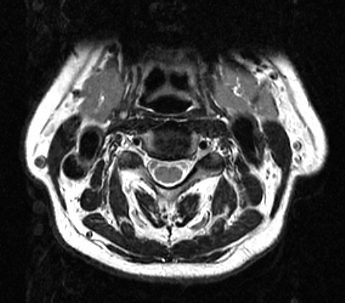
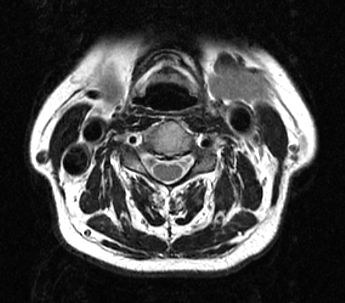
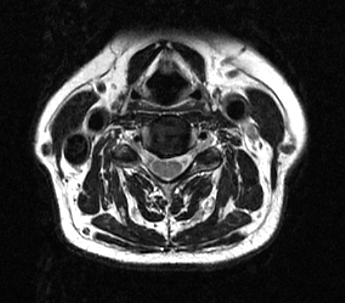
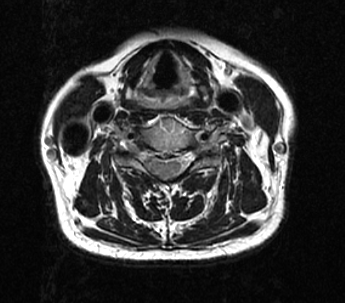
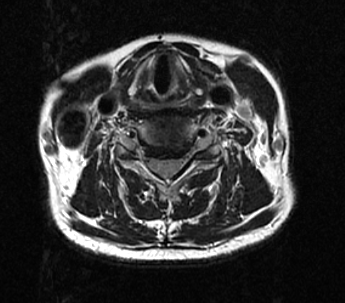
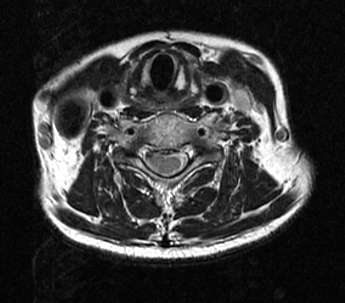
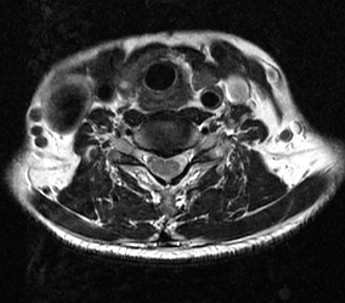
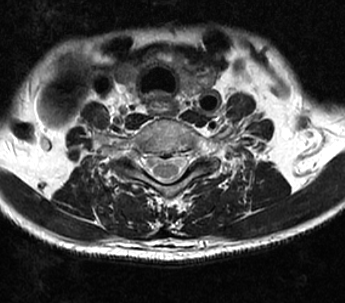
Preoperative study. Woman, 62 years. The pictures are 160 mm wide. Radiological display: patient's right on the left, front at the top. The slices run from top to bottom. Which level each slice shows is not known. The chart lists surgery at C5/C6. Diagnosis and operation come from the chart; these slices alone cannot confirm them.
Study: Cervical spine, transverse T2 MRI.
The patient has cervical spondylosis. Surgery was anterior cervical discectomy and fusion.